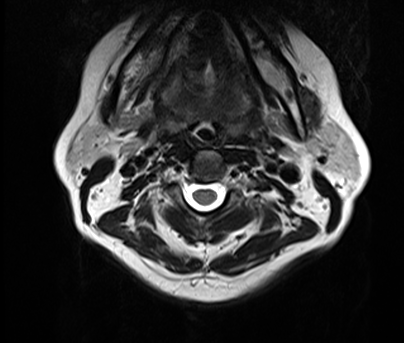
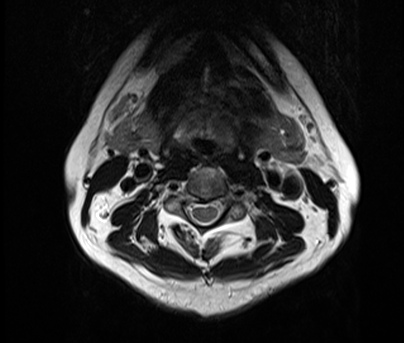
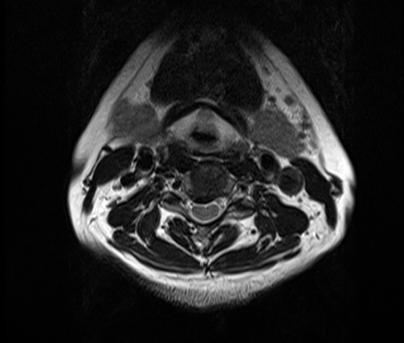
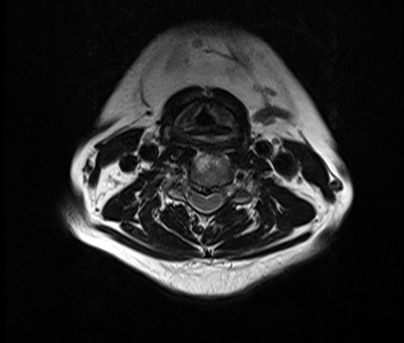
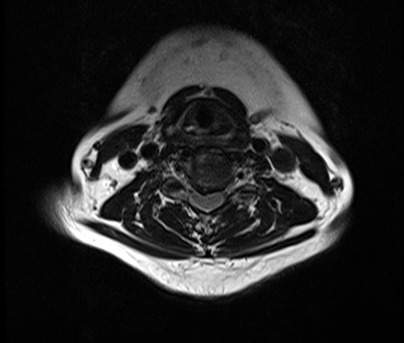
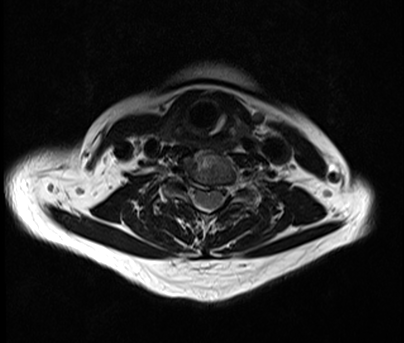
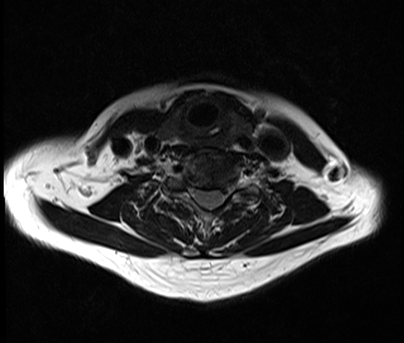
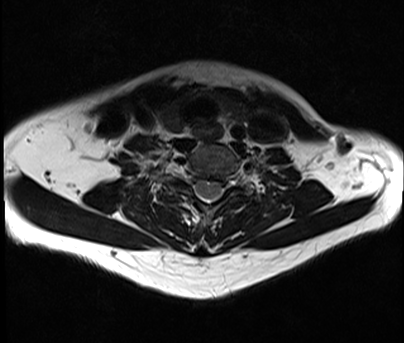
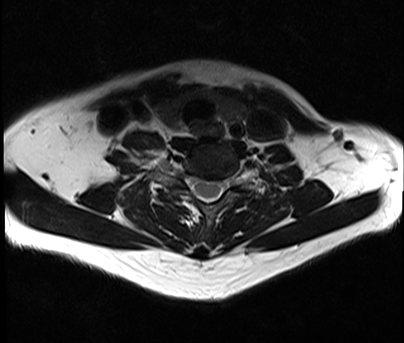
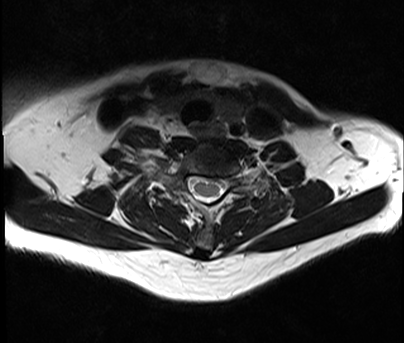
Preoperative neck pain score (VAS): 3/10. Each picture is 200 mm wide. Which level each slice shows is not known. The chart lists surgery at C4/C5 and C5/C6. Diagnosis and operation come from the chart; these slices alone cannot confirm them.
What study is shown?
Cervical spine, transverse T2 MRI.
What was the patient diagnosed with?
Symptomatic cervical spondylosis.
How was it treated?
The patient went on to ACCF.